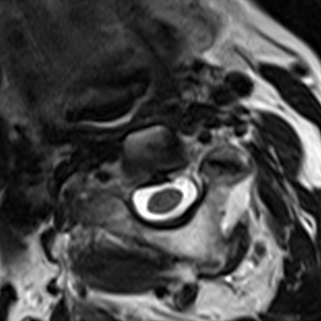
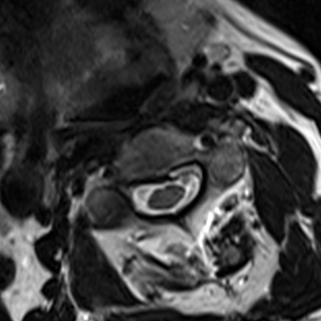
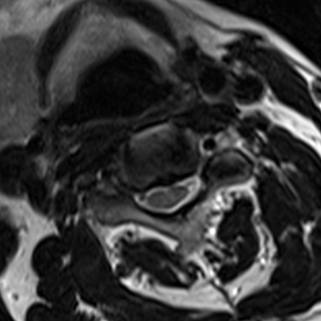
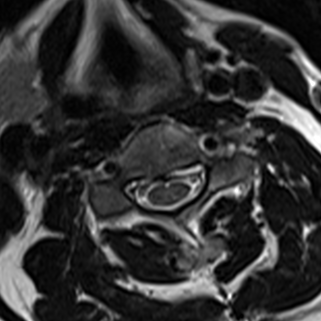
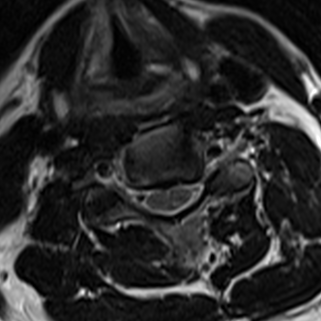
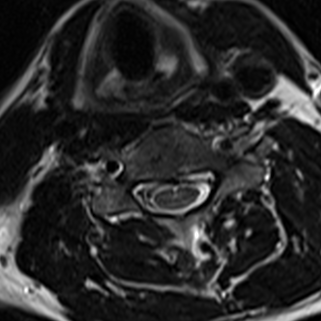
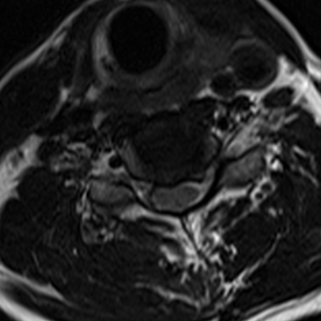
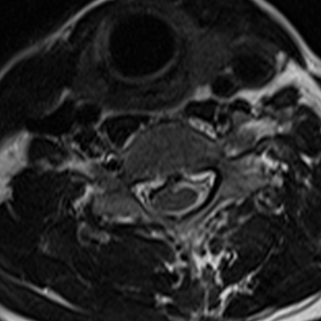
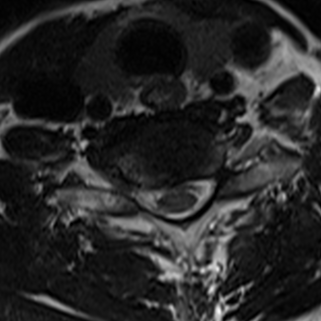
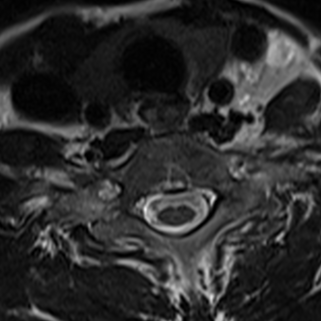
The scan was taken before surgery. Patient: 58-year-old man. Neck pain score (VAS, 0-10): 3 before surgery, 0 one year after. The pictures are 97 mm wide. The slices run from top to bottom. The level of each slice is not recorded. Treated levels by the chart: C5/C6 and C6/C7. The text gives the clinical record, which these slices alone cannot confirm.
This is a transverse T2 MRI of the neck. The clinical diagnosis was spondylosis of the cervical spine.